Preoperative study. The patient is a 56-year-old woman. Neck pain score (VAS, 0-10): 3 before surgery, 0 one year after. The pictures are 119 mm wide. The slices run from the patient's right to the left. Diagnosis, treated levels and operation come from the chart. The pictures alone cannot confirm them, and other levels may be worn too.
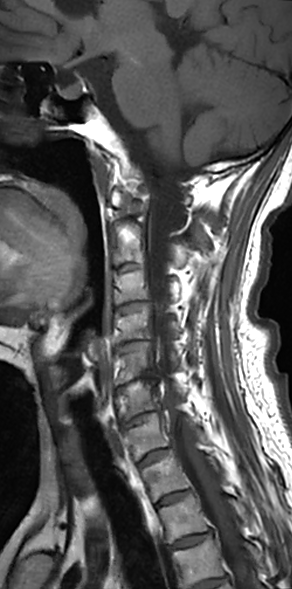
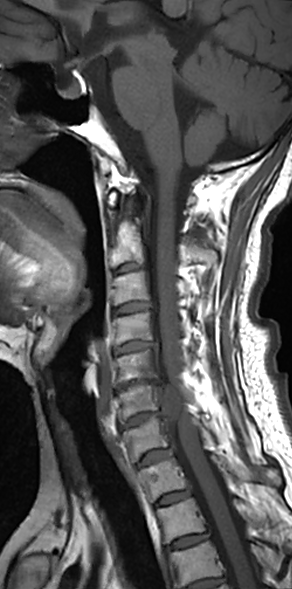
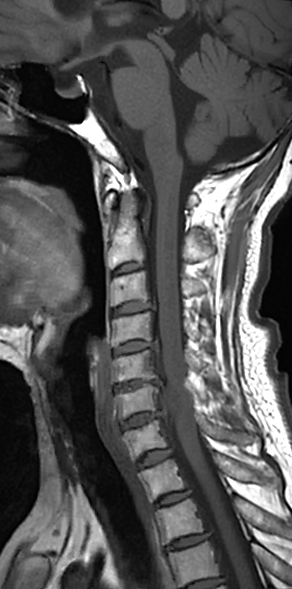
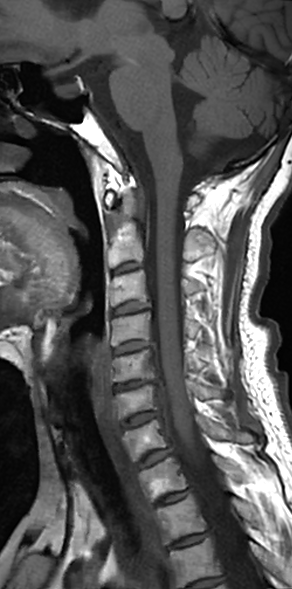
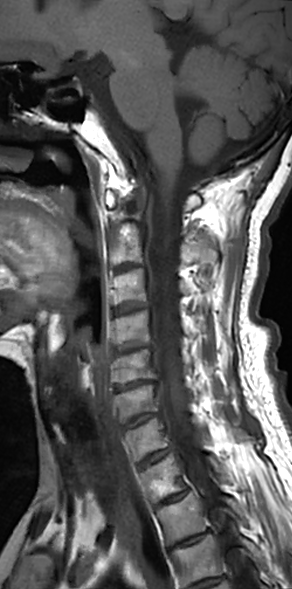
{"study": "sagittal T1-weighted MRI", "clinical_diagnosis": "spondylosis of the cervical spine", "levels": ["C5-6", "C6-7"], "operation": "anterior cervical discectomy and fusion"}